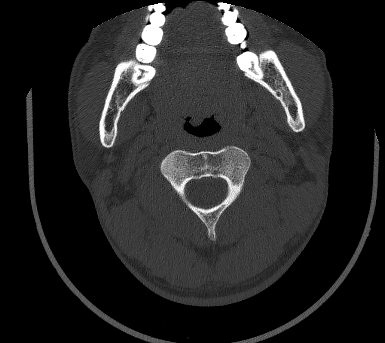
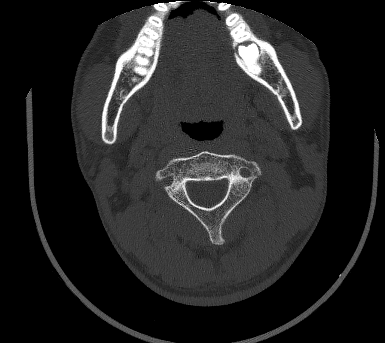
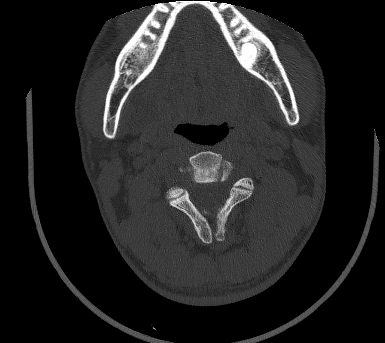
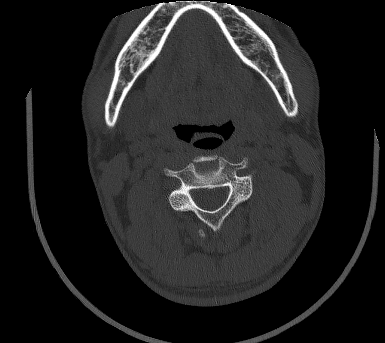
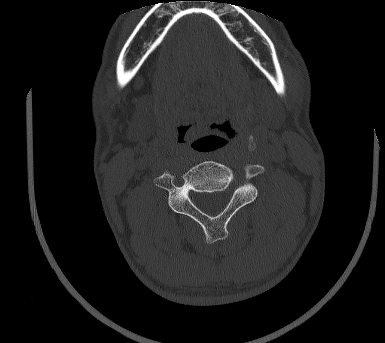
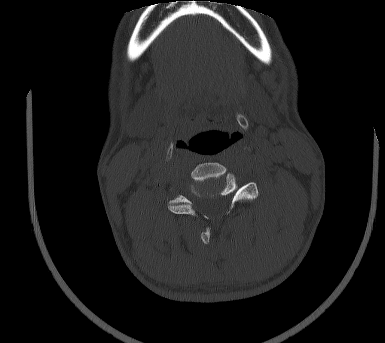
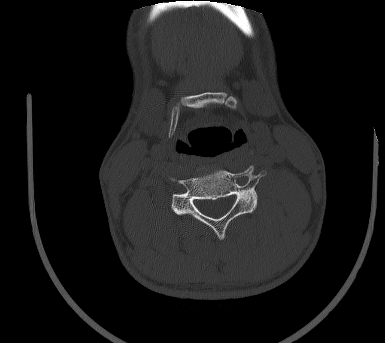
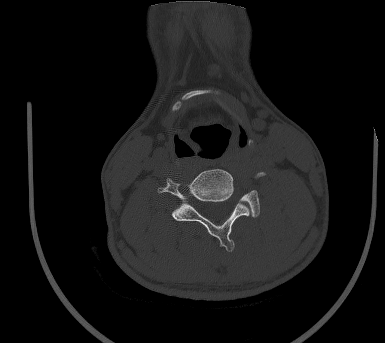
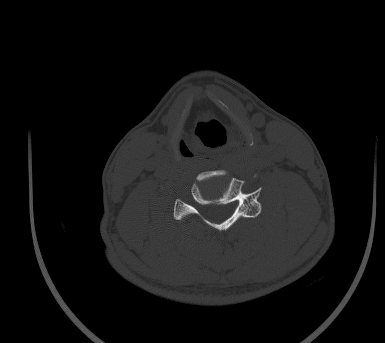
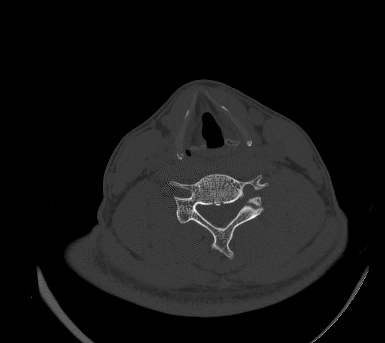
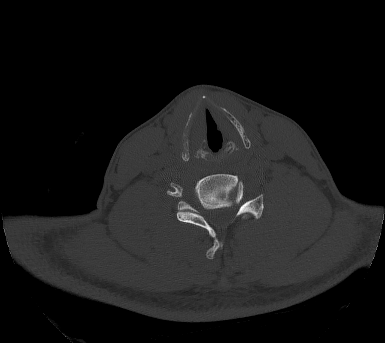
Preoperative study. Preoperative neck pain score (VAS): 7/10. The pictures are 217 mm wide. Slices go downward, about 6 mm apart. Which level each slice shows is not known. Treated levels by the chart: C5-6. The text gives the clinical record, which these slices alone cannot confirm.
Transverse CT of the cervical spine. Diagnosis: cervical spondylotic myeloradiculopathy. Treatment: anterior cervical discectomy and fusion (ACDF).